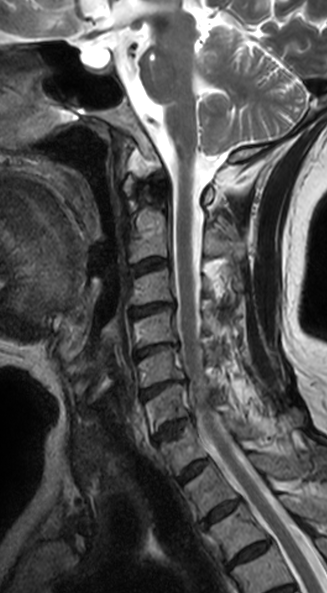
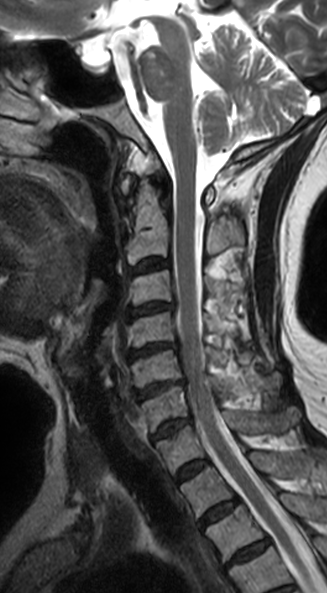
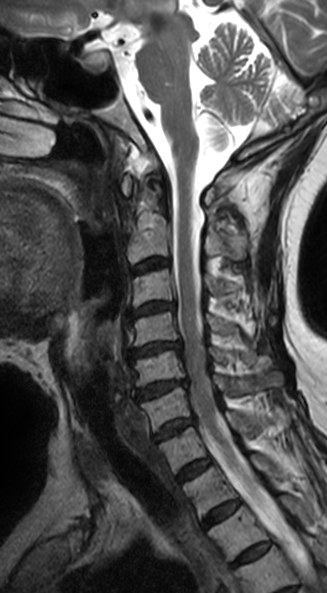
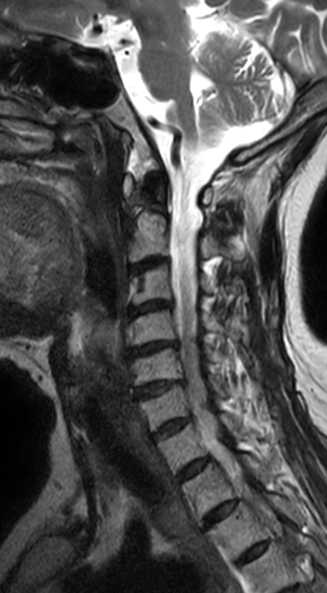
Images 1 to 4: T2-weighted MRI in the sagittal plane.
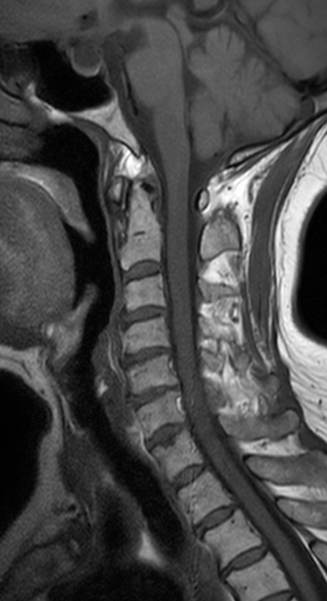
Image 5: sagittal T1 MRI.
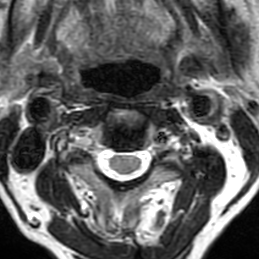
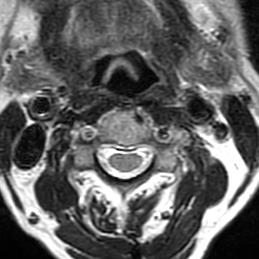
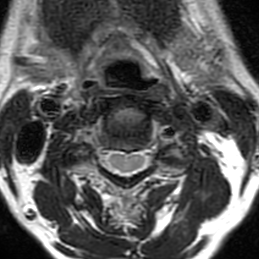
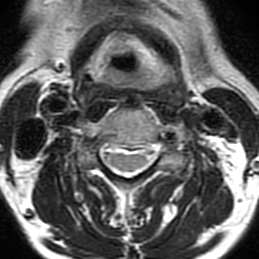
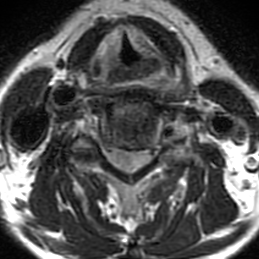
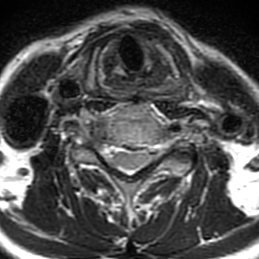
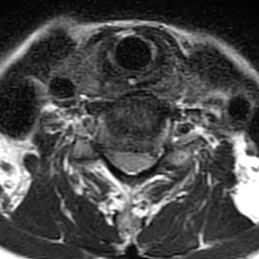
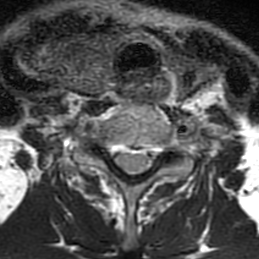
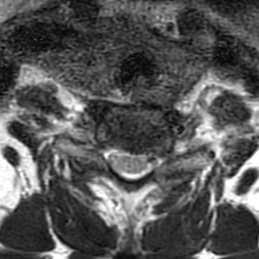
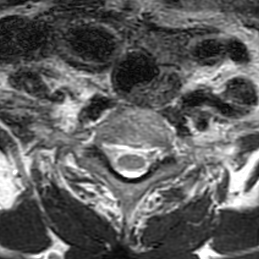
Images 6 to 15: transverse T2 MRI.
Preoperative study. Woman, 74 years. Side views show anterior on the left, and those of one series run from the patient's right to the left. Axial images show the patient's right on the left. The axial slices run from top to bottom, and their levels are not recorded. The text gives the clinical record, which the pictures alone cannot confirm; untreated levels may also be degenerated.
- The clinical diagnosis was cervical spondylosis.
- The treated level is C5-6.
- The patient went on to anterior cervical discectomy and fusion at C5-6.